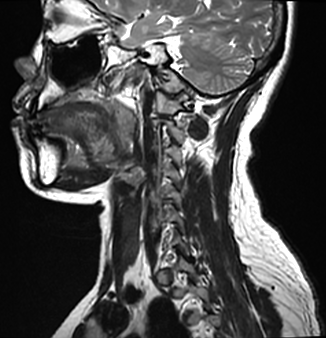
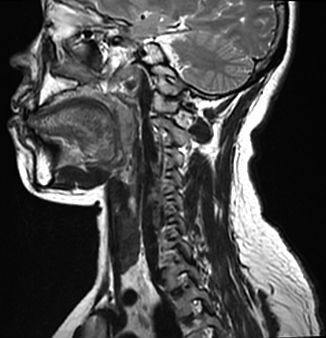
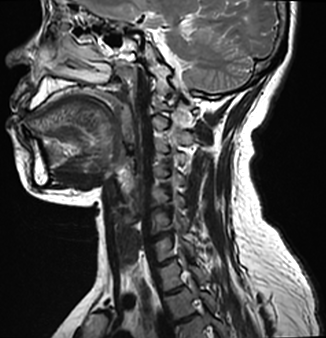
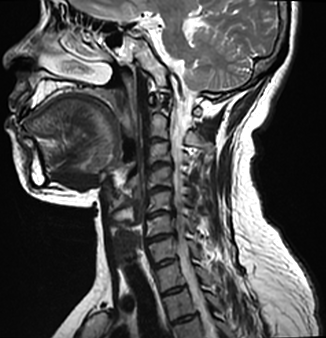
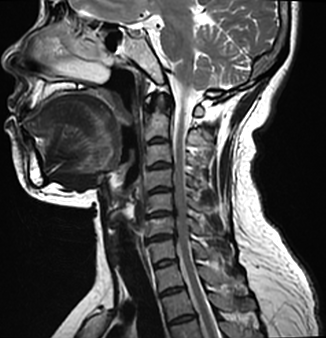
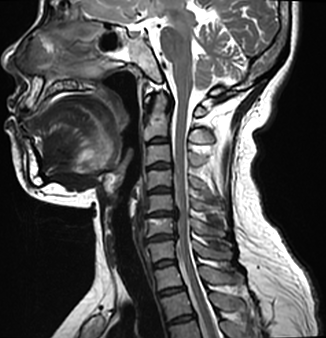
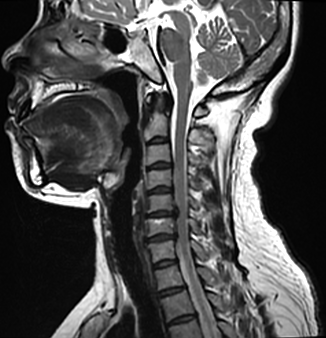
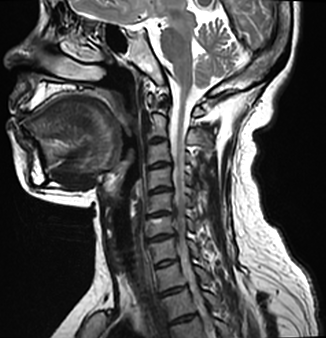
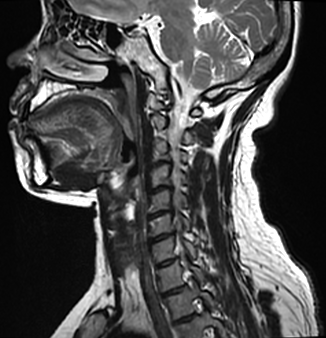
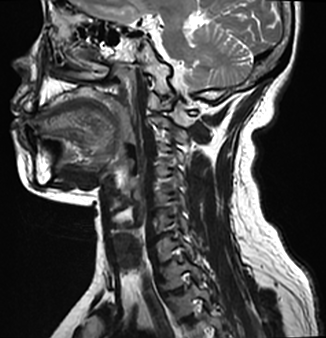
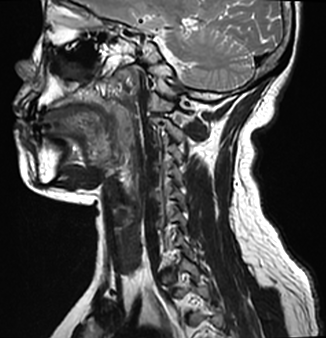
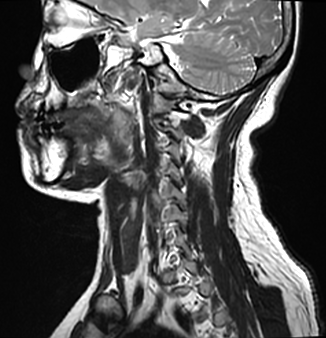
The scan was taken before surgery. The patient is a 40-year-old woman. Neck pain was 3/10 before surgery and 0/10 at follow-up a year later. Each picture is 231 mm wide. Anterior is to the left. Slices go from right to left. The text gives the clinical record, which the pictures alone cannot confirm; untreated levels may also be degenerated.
This is a sagittal T2 MRI of the neck. The clinical diagnosis was spondylosis of the cervical spine. The levels chosen for surgery are C5-6 and C6-7. Treatment: anterior cervical discectomy and fusion, C5-6 and C6-7.